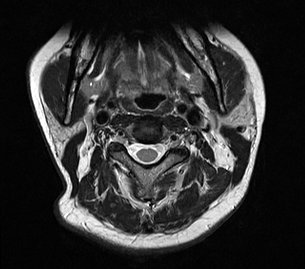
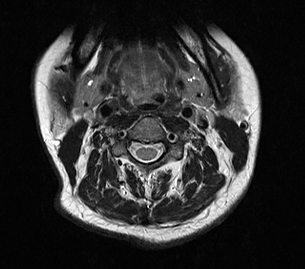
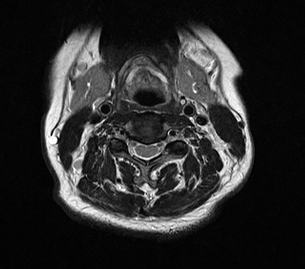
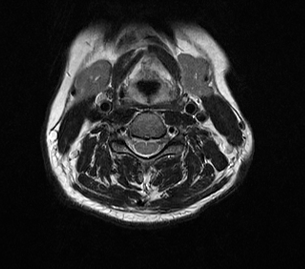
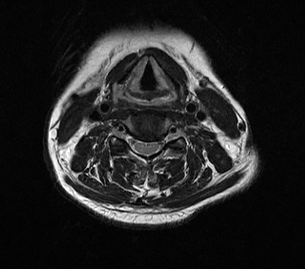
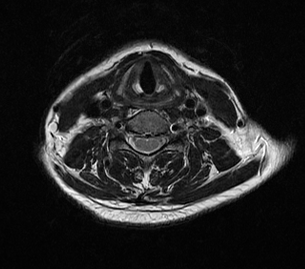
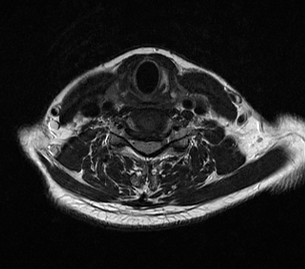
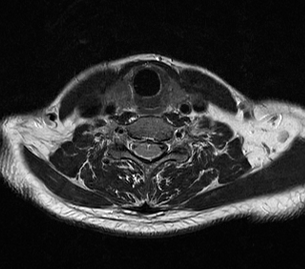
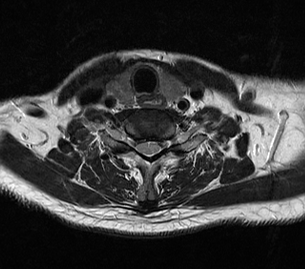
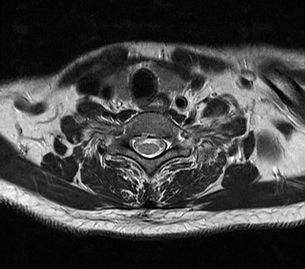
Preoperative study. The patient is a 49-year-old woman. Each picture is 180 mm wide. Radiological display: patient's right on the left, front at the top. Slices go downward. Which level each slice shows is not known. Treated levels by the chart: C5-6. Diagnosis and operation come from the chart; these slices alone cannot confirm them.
Study: T2-weighted MRI in the axial plane of the cervical spine.
The clinical diagnosis was cervical spondylosis. Surgery was anterior cervical discectomy and fusion (ACDF).